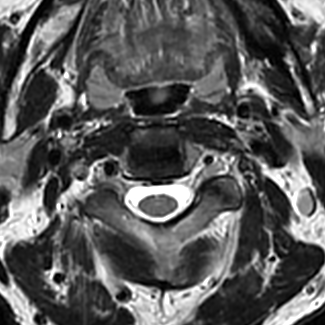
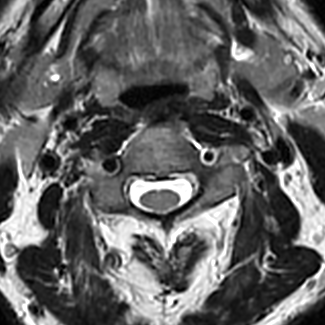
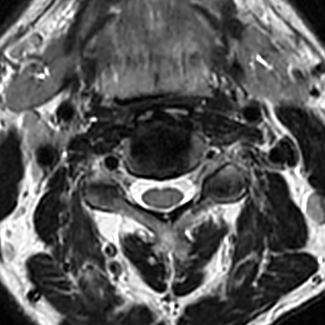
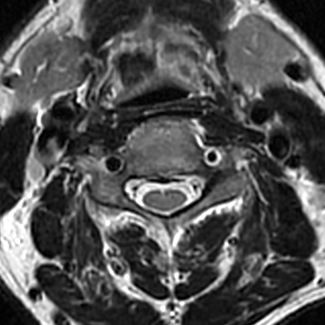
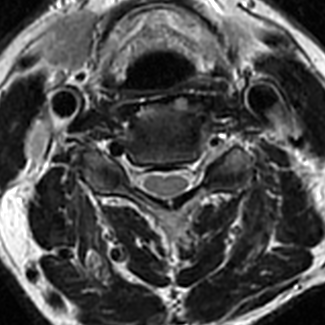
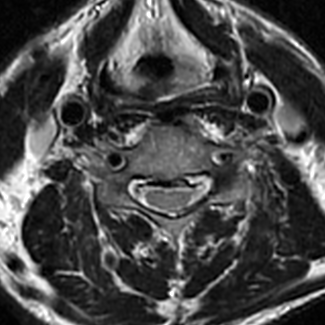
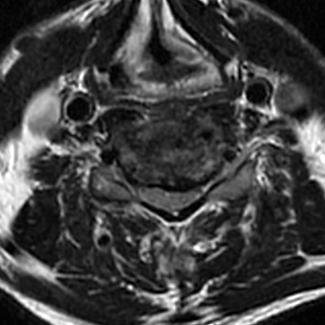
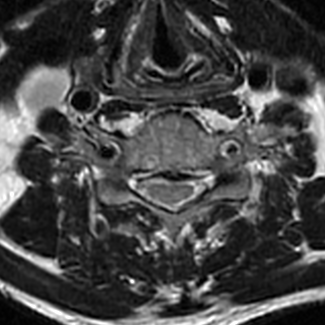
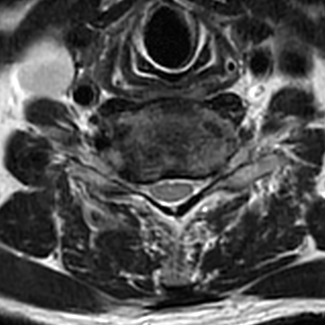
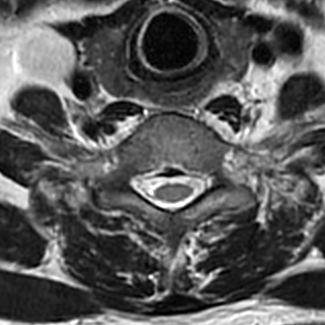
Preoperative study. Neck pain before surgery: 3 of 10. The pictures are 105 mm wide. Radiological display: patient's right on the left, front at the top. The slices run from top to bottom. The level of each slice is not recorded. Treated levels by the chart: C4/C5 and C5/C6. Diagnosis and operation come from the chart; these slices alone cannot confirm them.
- Transverse T2 MRI of the cervical spine.
- The clinical diagnosis was cervical spondylosis.
- The patient went on to anterior cervical corpectomy and fusion.